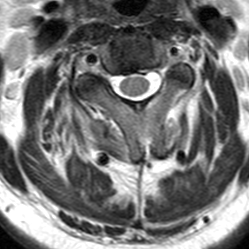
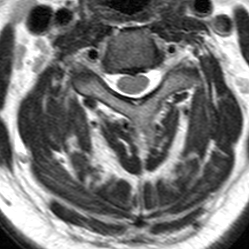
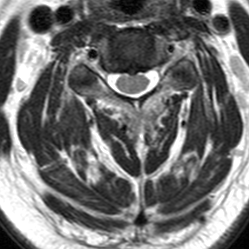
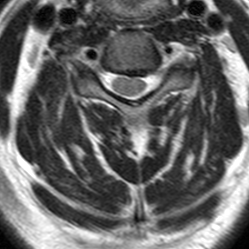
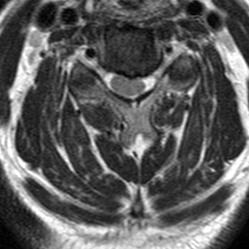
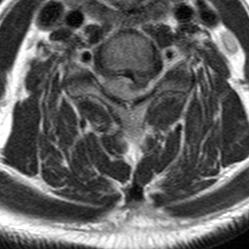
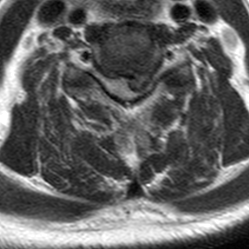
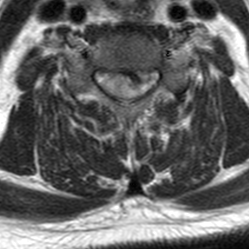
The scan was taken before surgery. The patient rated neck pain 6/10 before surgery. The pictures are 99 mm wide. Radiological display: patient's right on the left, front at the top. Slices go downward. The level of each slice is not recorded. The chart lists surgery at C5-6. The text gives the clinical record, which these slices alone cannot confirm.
- This is a transverse T2 MRI of the neck.
- Clinical diagnosis: symptomatic cervical spondylosis.